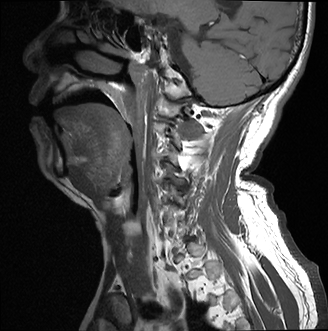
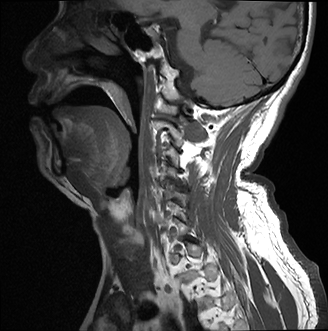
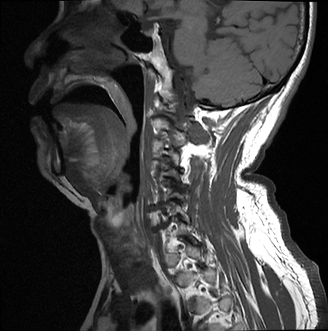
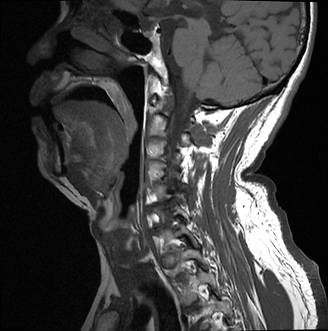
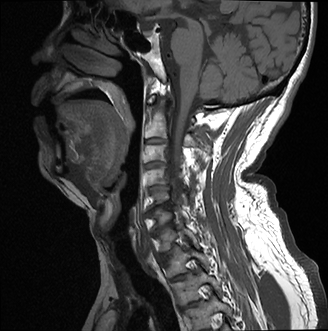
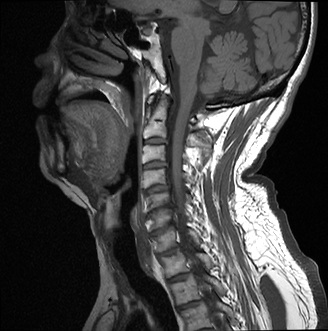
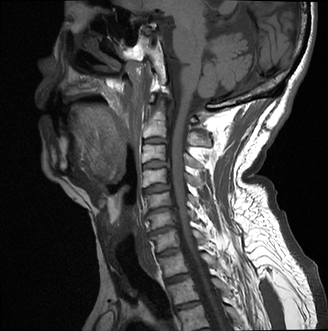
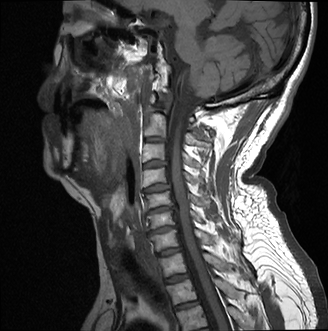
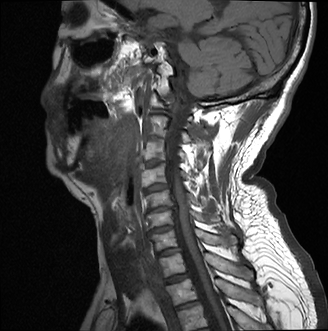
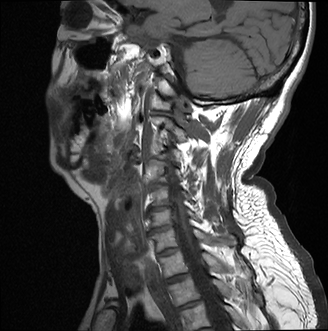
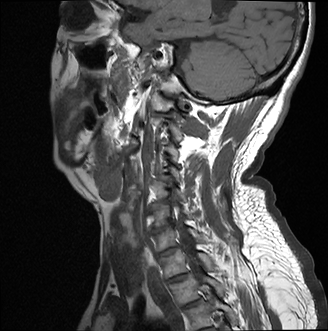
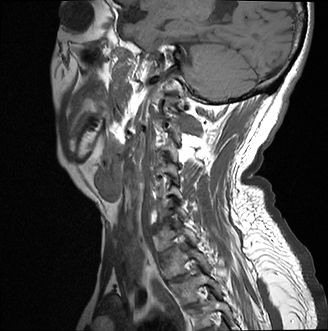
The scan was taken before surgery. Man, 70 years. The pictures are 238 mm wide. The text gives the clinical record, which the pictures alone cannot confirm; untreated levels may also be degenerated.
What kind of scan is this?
This is a sagittal T1 MRI of the neck.
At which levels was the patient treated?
C5-C6 and C6-C7.
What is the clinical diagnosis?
Symptomatic cervical spondylosis.
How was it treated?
Surgery was anterior discectomy and fusion at C5-C6 and C6-C7.